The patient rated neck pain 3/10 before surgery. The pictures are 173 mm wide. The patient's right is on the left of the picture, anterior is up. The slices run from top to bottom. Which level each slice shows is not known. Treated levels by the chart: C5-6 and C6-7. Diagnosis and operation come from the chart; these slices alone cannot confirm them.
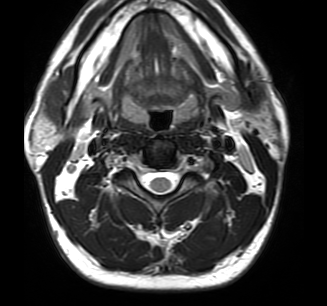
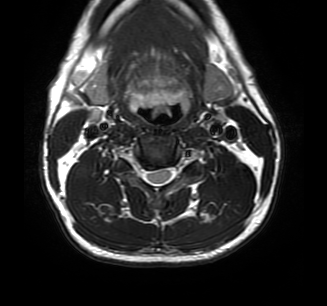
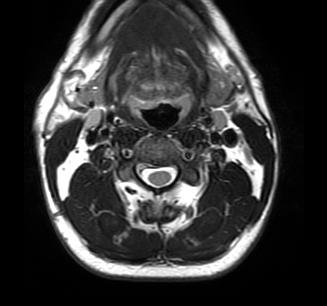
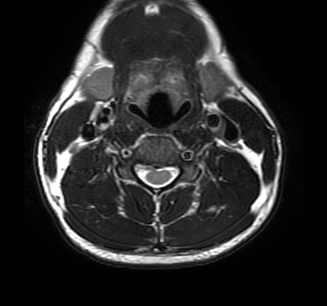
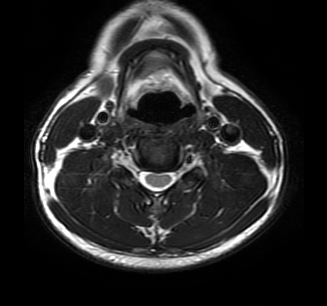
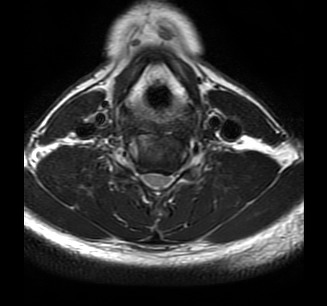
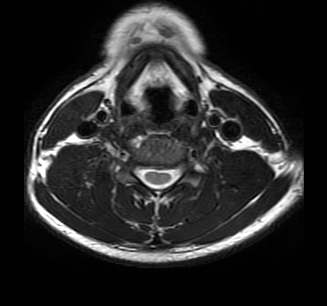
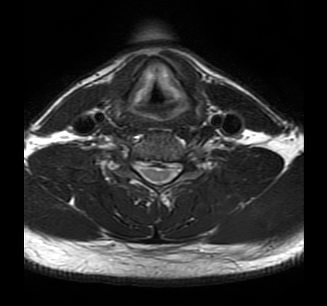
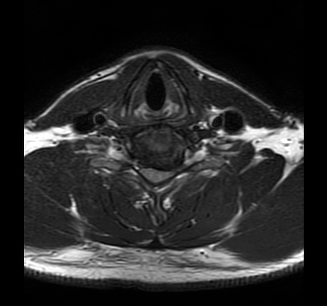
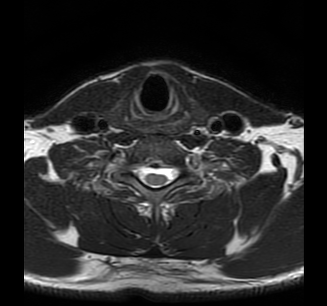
Cervical spine, transverse T2 MRI. The clinical diagnosis was symptomatic cervical spondylosis. The patient went on to anterior cervical discectomy and fusion (ACDF).